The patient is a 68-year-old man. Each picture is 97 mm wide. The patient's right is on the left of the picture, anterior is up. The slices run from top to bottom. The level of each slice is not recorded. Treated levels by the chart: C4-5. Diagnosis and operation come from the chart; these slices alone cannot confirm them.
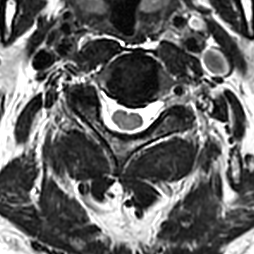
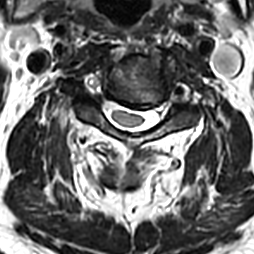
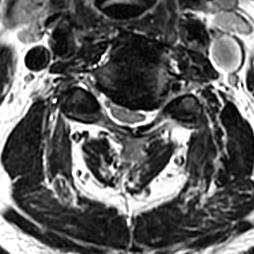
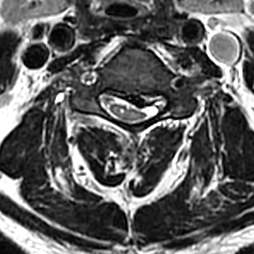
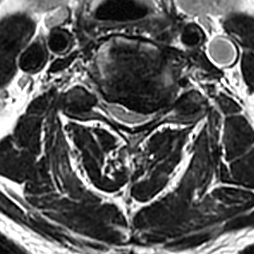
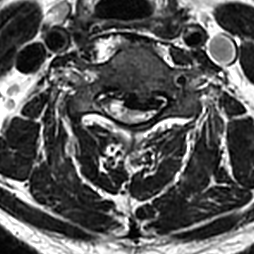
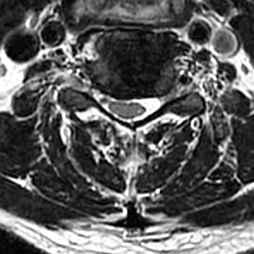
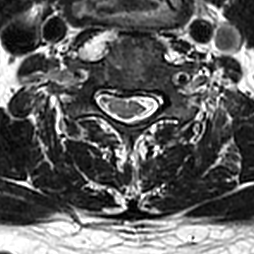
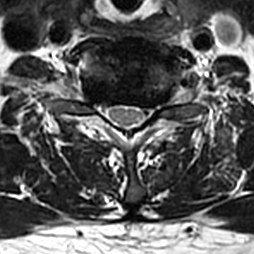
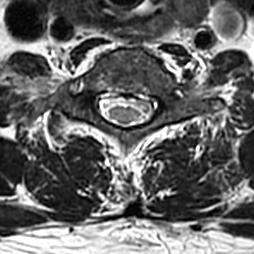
Study: Cervical spine, T2-weighted MRI in the axial plane.
Diagnosis: cervical spondylotic myeloradiculopathy. Surgery was anterior cervical corpectomy and fusion (ACCF).